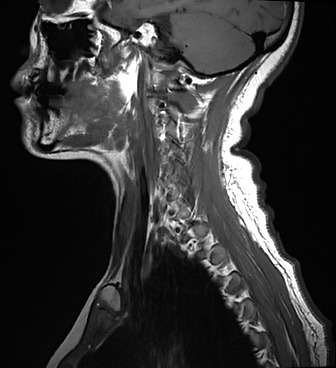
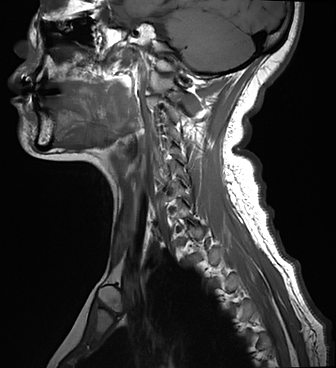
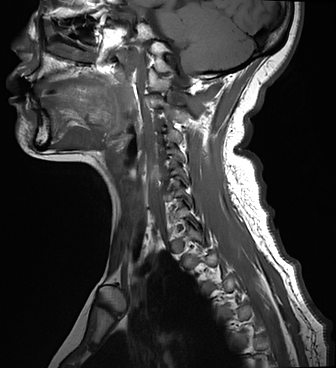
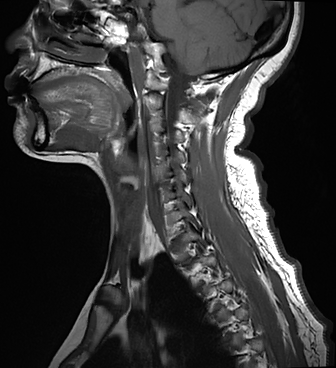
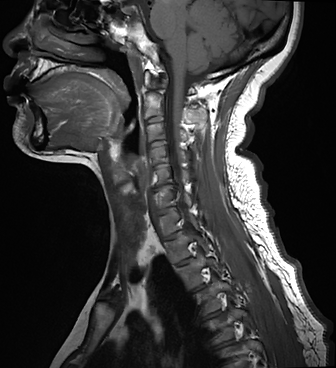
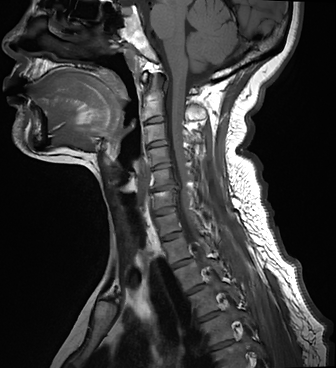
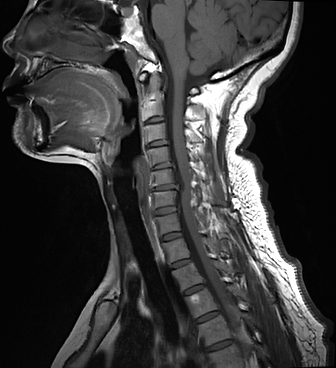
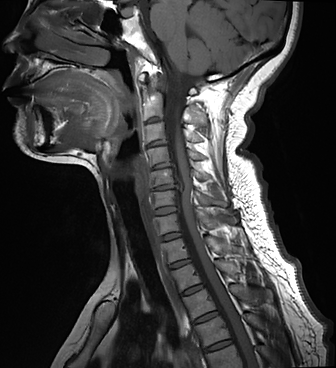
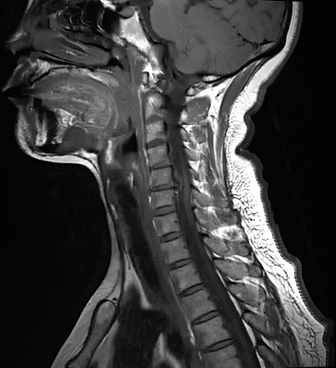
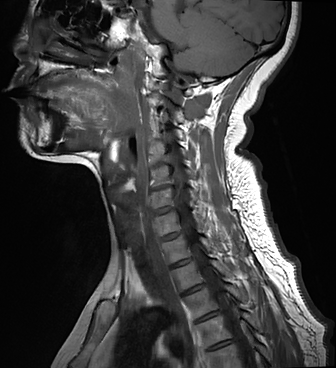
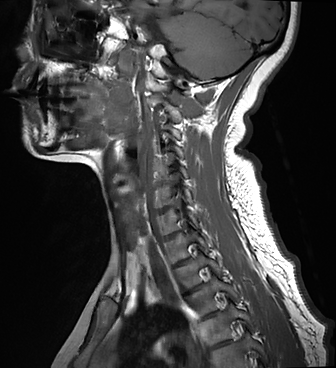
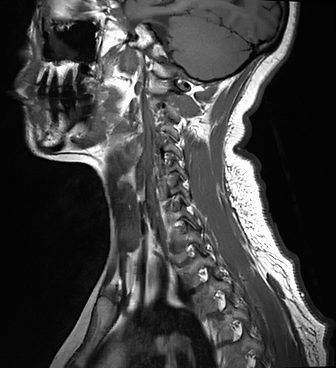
Images 1 to 12: T1-weighted MRI in the sagittal plane.
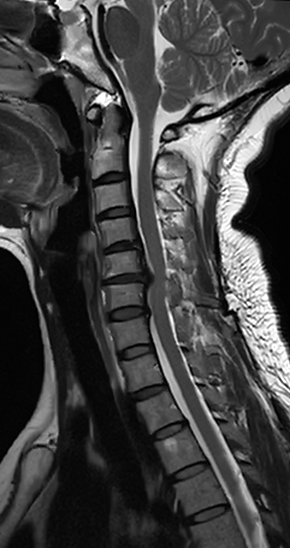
Image 13: T2-weighted MRI in the sagittal plane.
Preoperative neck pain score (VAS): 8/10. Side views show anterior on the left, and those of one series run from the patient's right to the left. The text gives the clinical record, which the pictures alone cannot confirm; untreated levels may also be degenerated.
{"study": "cervical spine", "clinical_diagnosis": "cervical spondylosis", "levels": ["C5-6"], "operation": "anterior cervical discectomy and fusion"}